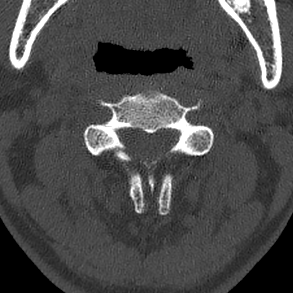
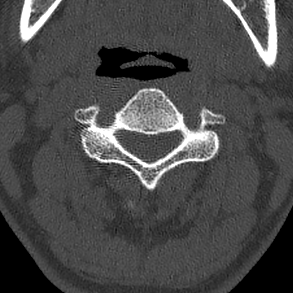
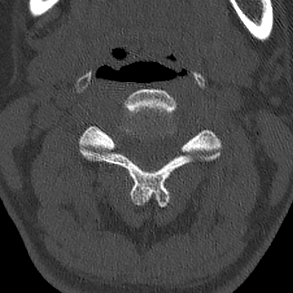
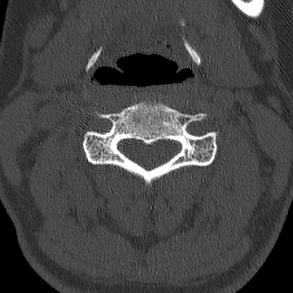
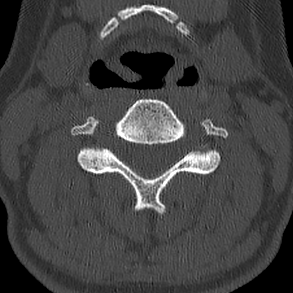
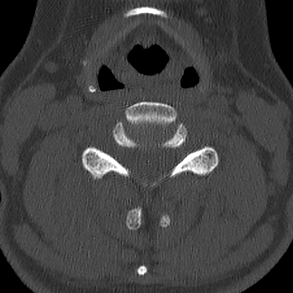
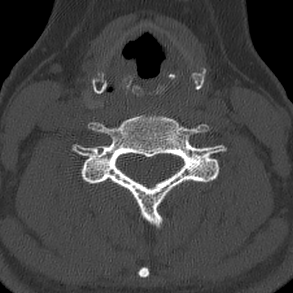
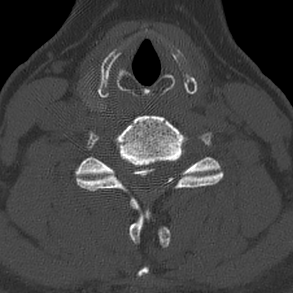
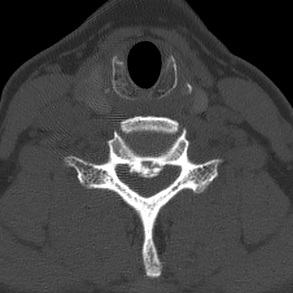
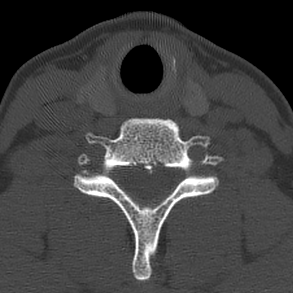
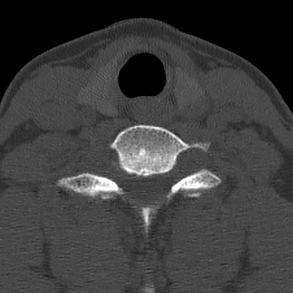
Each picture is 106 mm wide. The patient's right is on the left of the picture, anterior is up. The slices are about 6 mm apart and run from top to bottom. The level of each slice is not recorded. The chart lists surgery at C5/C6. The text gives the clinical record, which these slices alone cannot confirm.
Axial CT of the cervical spine. The patient has cervical spondylosis. Treatment: ACDF.